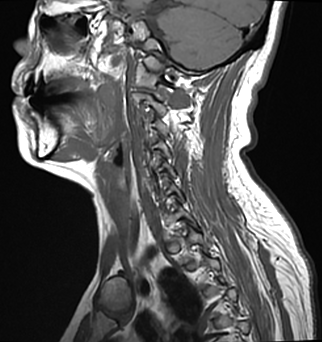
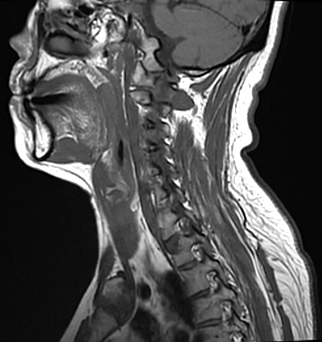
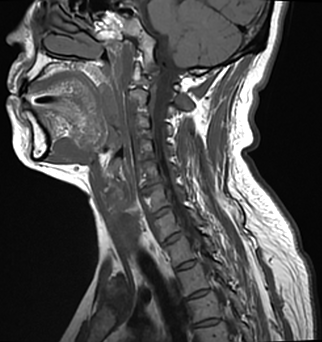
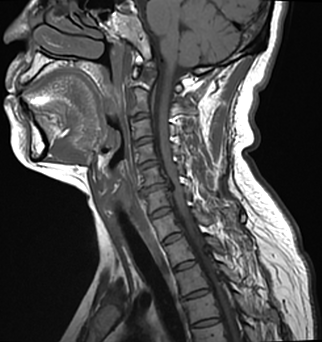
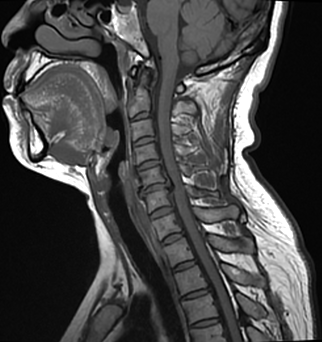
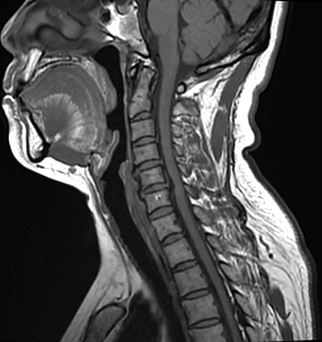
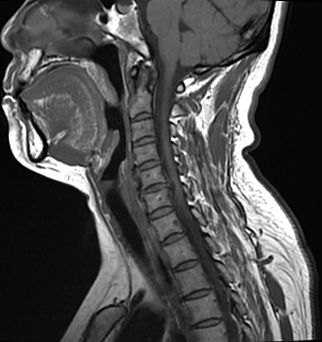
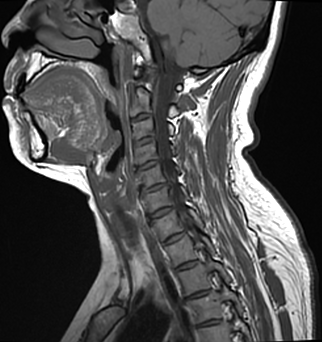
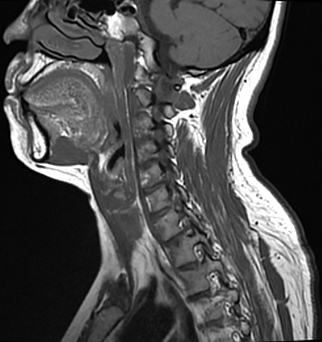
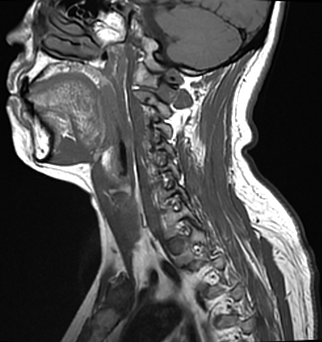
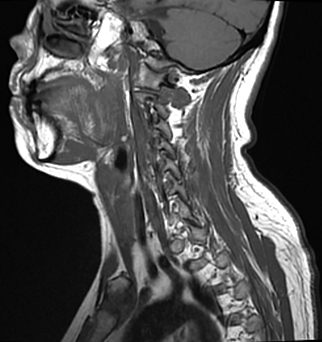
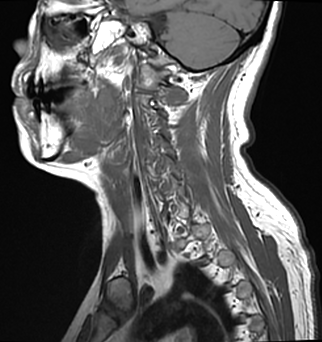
Images 1 to 12: T1-weighted MRI in the sagittal plane.
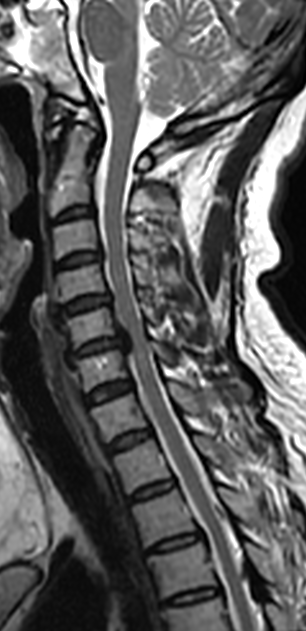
Image 13: sagittal T2-weighted MRI.
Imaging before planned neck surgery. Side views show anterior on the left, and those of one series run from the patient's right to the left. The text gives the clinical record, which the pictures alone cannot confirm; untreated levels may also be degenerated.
{"study": "cervical spine", "clinical_diagnosis": "cervical spondylosis", "levels": ["C5-6"], "operation": "ACDF"}